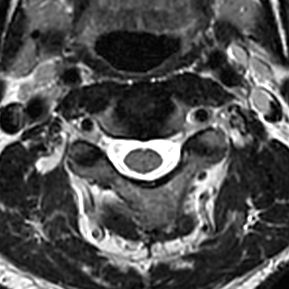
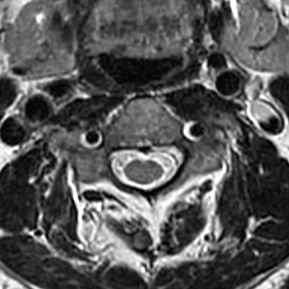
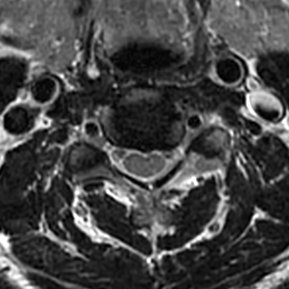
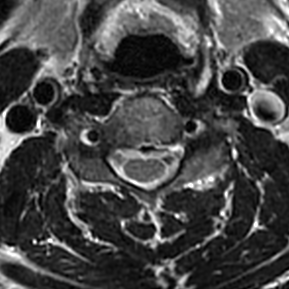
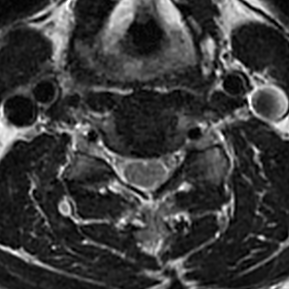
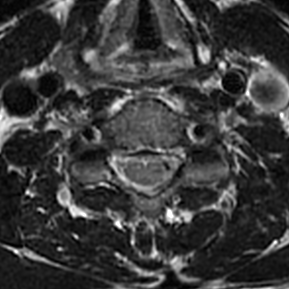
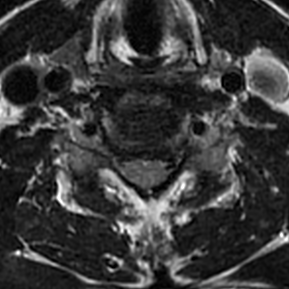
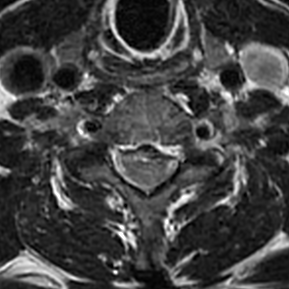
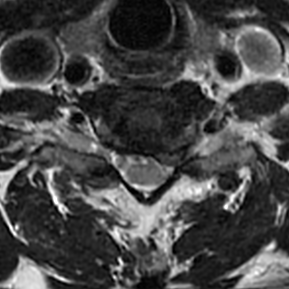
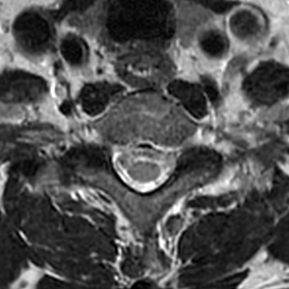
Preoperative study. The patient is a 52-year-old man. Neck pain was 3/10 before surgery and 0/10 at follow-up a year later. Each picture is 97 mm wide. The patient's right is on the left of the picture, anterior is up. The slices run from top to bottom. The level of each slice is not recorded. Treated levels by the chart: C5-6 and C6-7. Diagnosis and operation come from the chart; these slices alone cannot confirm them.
Cervical spine, transverse T2 MRI. Clinical diagnosis: symptomatic cervical spondylosis. The patient went on to anterior cervical discectomy and fusion.